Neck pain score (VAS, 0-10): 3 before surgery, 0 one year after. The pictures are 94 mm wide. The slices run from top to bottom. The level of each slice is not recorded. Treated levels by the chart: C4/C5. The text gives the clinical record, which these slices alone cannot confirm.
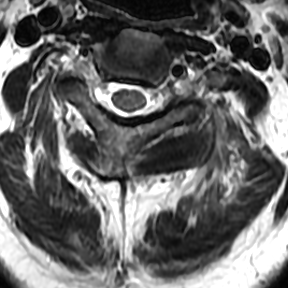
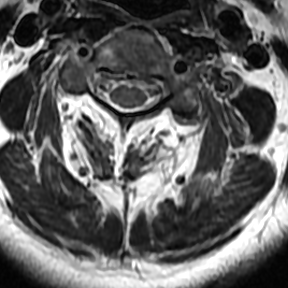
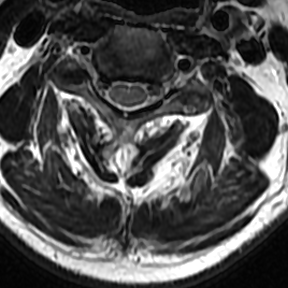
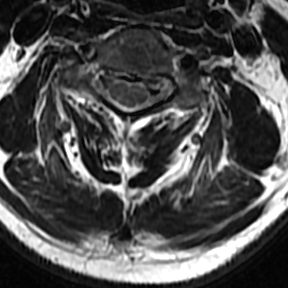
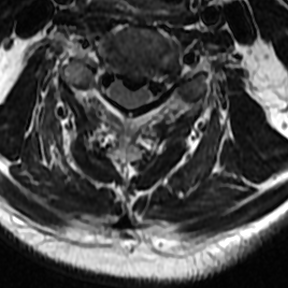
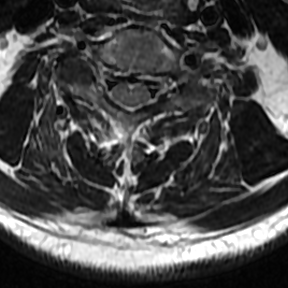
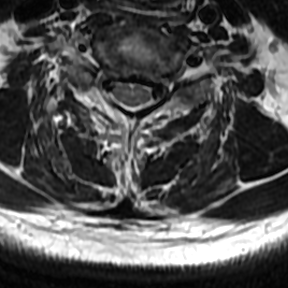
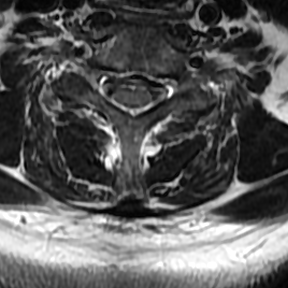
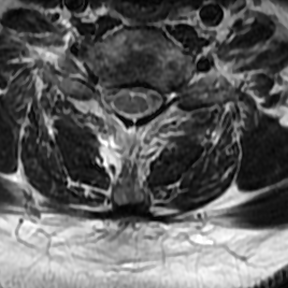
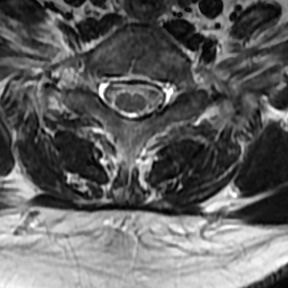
- Axial T2-weighted MRI of the cervical spine.
- The patient has cervical spondylosis with both myelopathy and radiculopathy.
- The patient went on to ACDF.